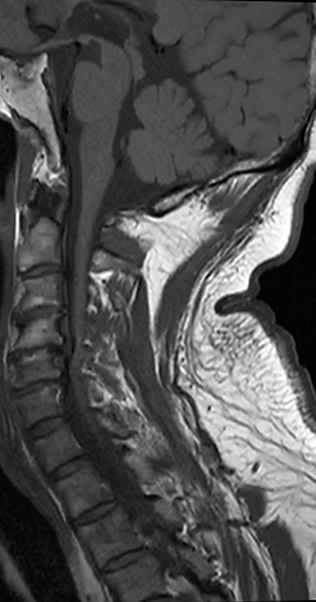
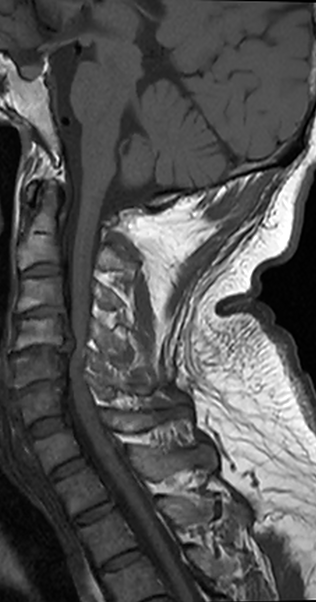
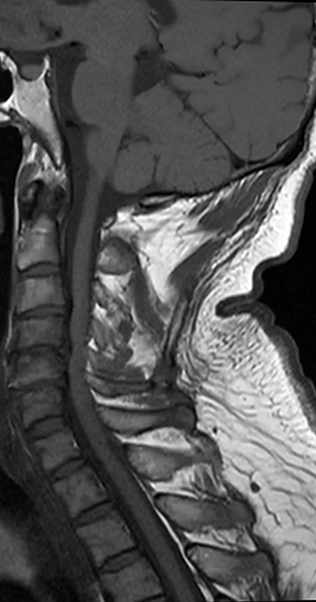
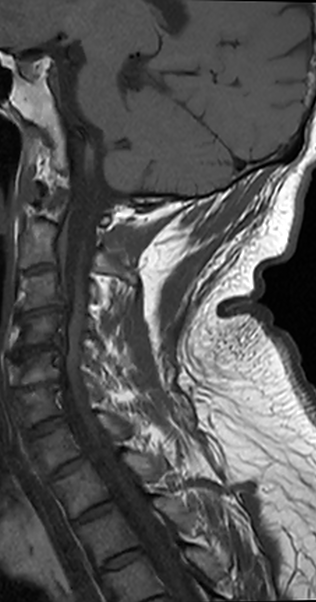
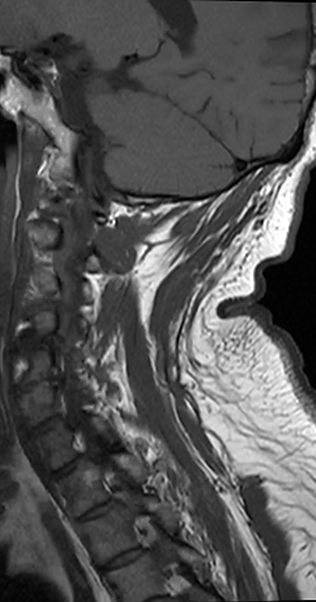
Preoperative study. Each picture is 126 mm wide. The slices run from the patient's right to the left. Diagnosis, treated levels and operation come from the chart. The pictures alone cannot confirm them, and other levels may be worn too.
{"study": "T1-weighted MRI in the sagittal plane", "clinical_diagnosis": "symptomatic cervical spondylosis", "levels": ["C4-5", "C5-6"], "operation": "anterior cervical corpectomy and fusion (ACCF)"}